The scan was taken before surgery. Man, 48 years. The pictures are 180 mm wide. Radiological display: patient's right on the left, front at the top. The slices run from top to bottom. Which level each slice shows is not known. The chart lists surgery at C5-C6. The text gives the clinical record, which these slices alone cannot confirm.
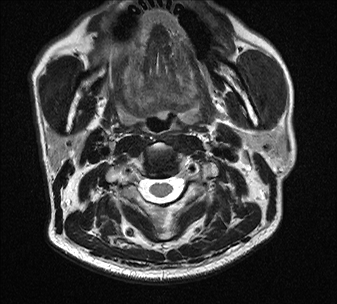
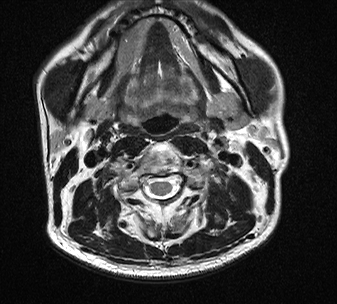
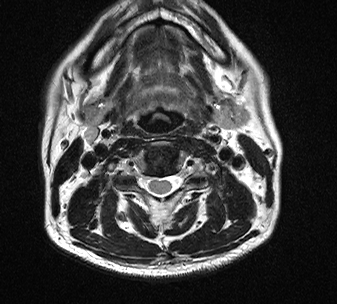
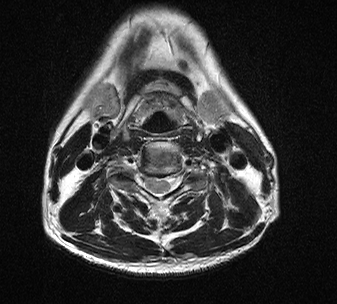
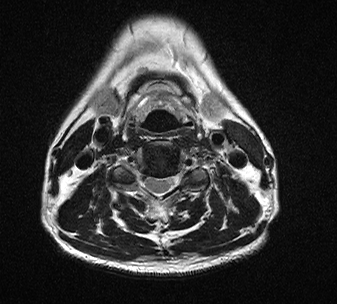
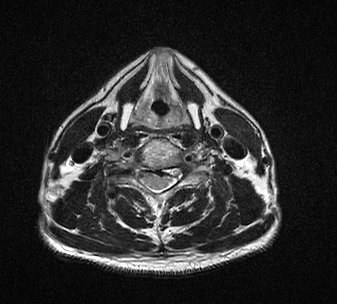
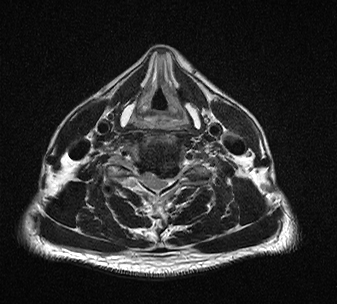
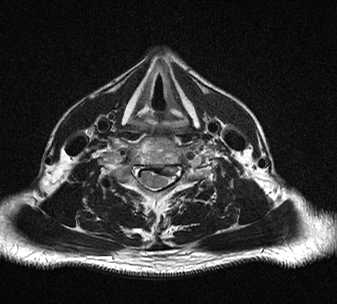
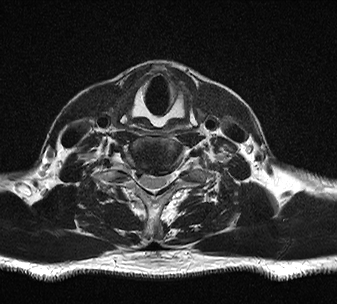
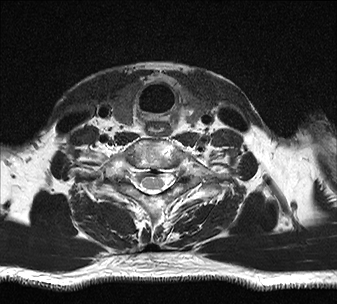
Study: This is a transverse T2 MRI of the neck.
The clinical diagnosis was cervical spondylosis. The patient went on to anterior cervical discectomy and fusion.